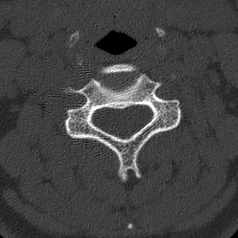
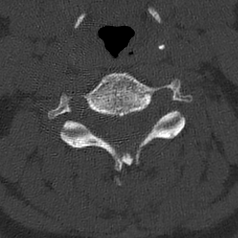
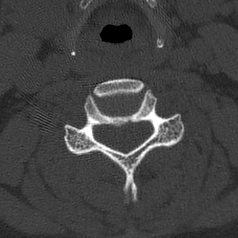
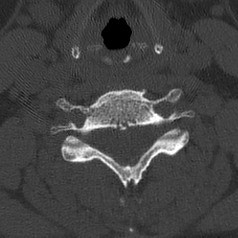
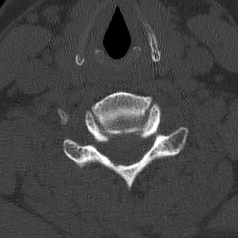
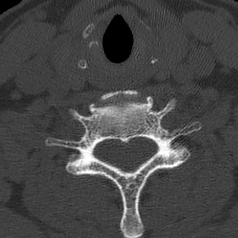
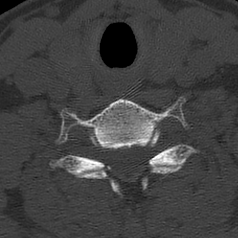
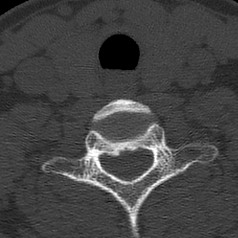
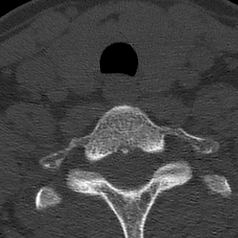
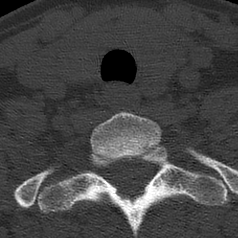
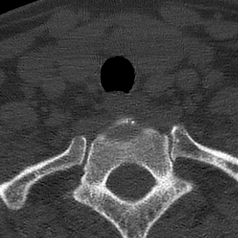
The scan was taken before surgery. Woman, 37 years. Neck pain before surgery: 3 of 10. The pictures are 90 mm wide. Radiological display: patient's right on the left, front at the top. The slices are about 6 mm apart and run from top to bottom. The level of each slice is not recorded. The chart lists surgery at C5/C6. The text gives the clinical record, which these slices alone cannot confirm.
Axial CT in a bone window of the cervical spine. Clinical diagnosis: cervical spondylosis. Surgery was anterior cervical discectomy and fusion (ACDF).